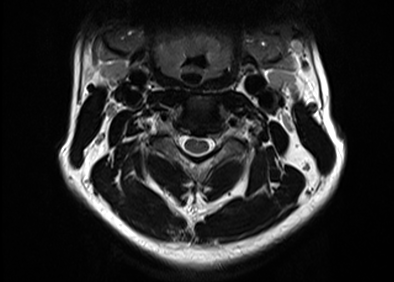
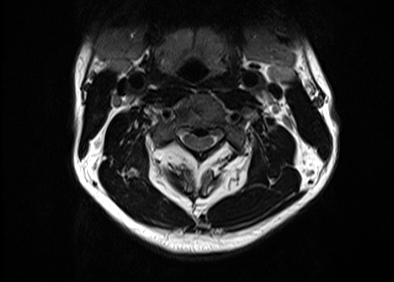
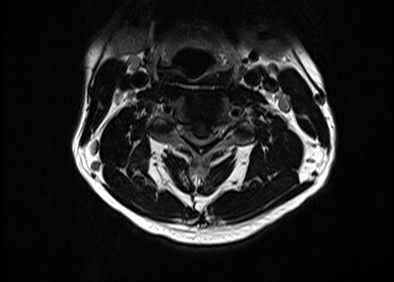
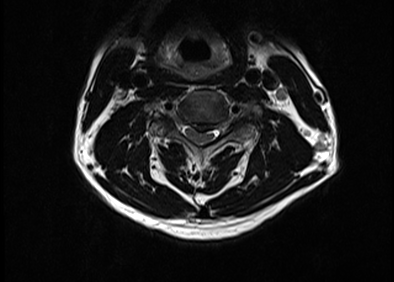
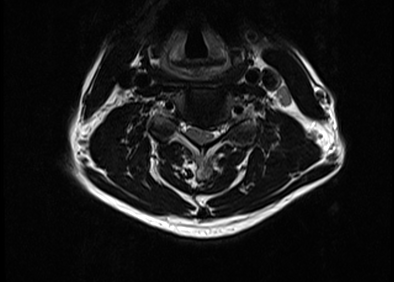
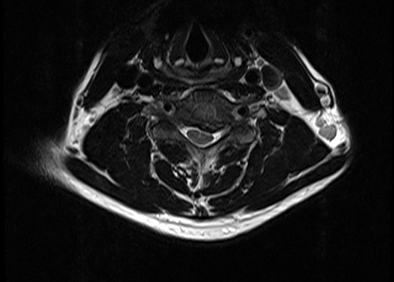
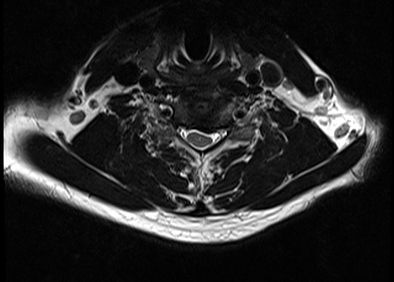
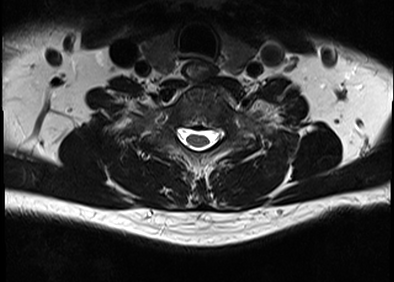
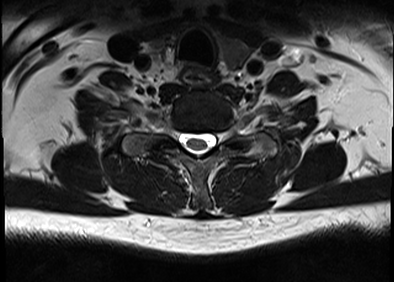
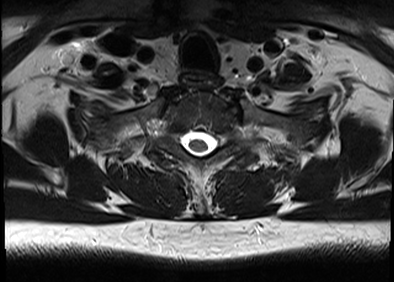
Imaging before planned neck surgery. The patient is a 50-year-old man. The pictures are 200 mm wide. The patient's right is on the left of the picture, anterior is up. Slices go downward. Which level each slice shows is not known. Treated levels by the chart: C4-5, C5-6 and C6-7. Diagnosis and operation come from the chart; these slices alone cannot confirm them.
- This is a T2-weighted MRI in the axial plane of the neck.
- The clinical diagnosis was spondylosis of the cervical spine.
- Treatment: combined ACDF and ACCF.